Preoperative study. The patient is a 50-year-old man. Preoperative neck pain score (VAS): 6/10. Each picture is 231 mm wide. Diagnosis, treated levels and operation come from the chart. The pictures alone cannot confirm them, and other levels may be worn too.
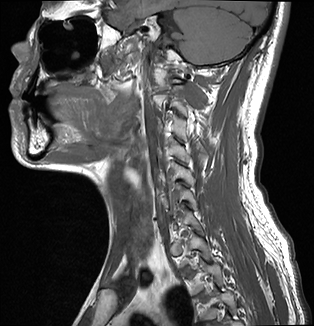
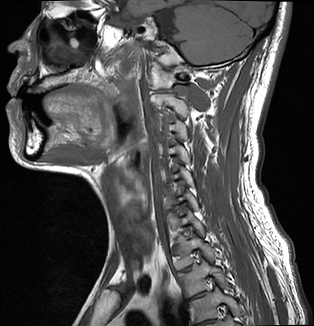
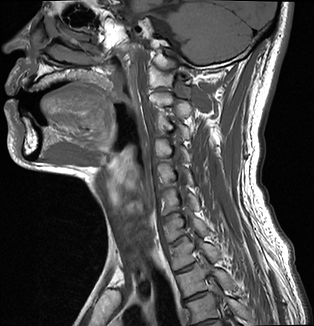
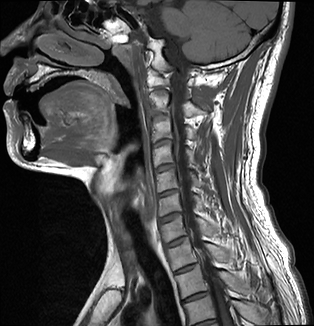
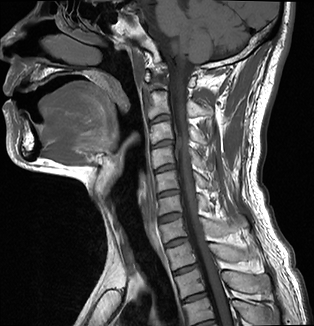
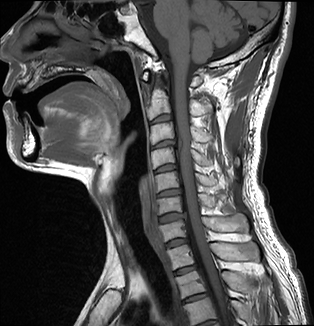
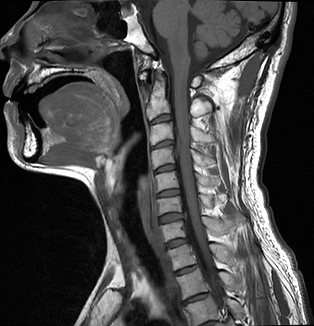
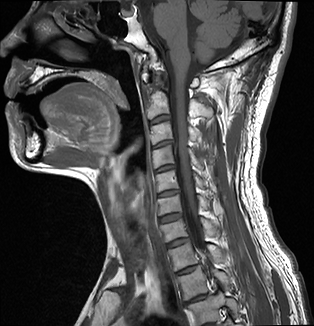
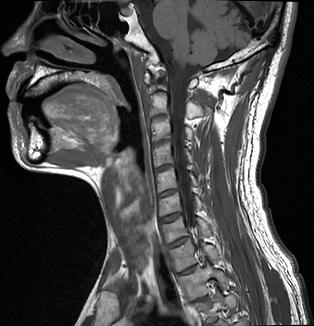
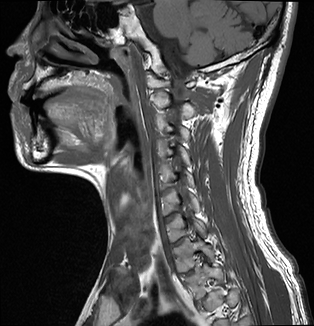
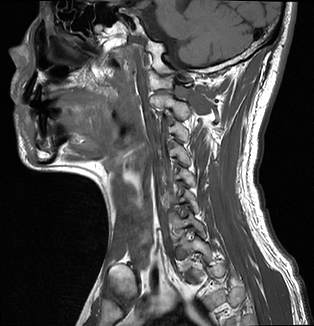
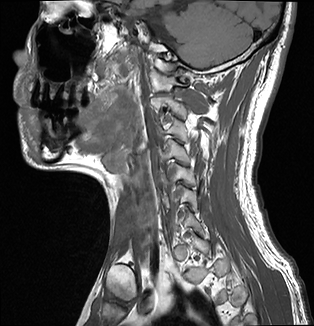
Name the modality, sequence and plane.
This is a sagittal T1-weighted MRI of the neck.
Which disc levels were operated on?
C3-4.
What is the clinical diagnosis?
Spondylosis of the cervical spine.
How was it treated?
Surgery was anterior cervical discectomy and fusion at C3-4.